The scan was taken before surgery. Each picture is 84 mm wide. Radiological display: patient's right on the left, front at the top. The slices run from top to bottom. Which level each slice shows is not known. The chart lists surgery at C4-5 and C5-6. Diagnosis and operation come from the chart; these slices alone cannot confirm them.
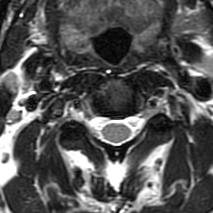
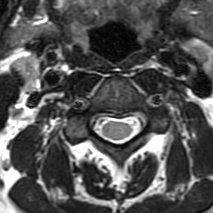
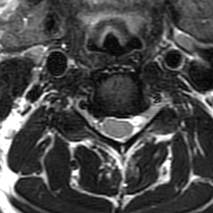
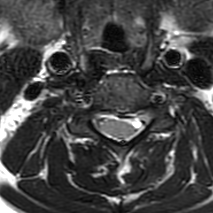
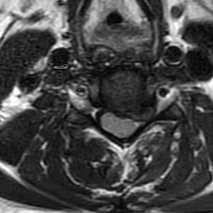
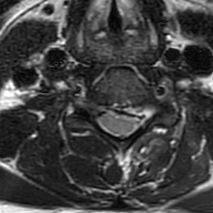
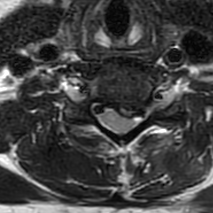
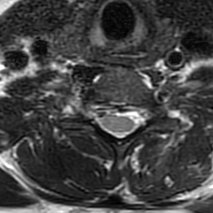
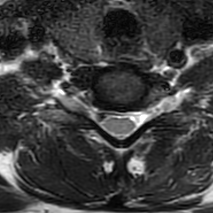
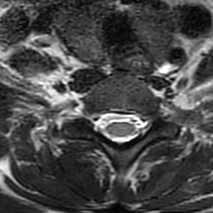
- This is an axial T2-weighted MRI of the neck.
- The patient has cervical spondylosis.
- Treatment: ACDF.